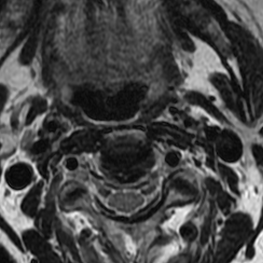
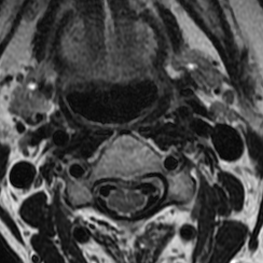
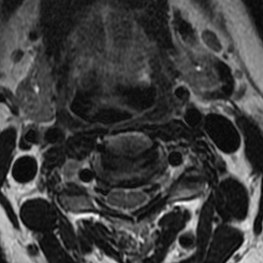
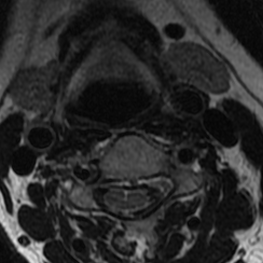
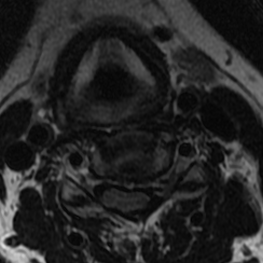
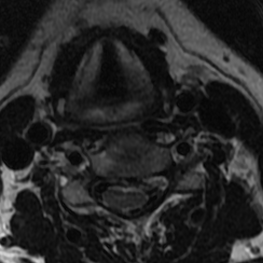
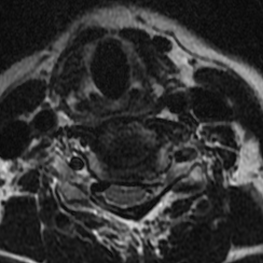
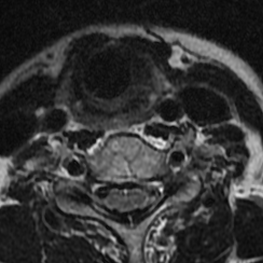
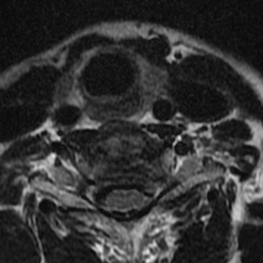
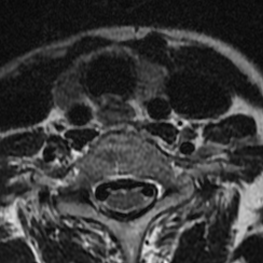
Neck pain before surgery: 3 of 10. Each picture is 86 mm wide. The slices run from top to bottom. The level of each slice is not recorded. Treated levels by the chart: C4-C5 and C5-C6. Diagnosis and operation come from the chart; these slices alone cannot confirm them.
Axial T2-weighted MRI of the cervical spine. Clinical diagnosis: cervical spondylosis. The patient went on to anterior cervical discectomy and fusion (ACDF).